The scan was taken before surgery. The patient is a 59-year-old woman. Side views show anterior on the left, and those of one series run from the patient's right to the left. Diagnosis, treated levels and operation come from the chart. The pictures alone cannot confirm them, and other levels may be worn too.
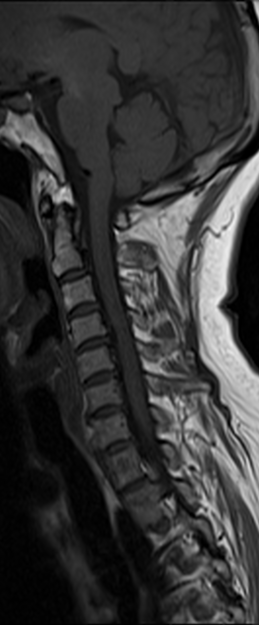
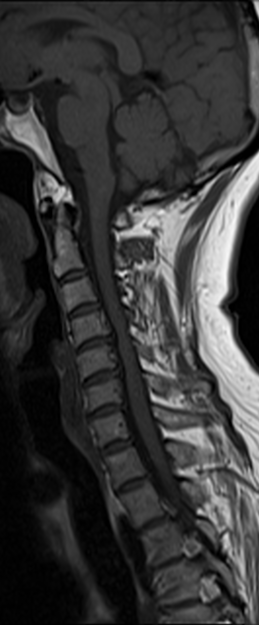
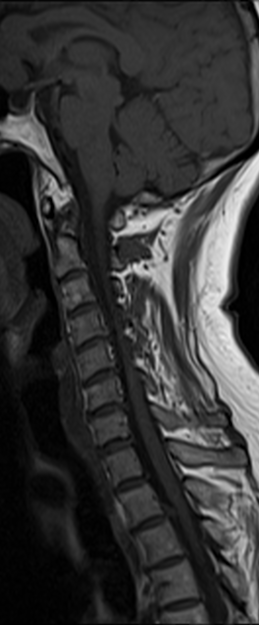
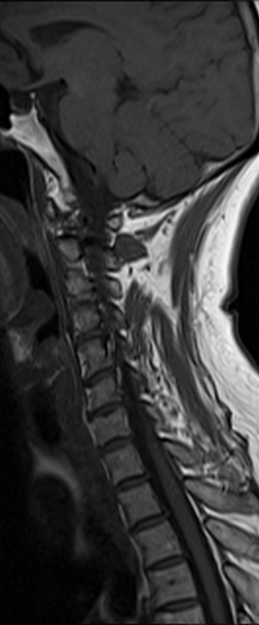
Images 1 to 4: sagittal T1 MRI.
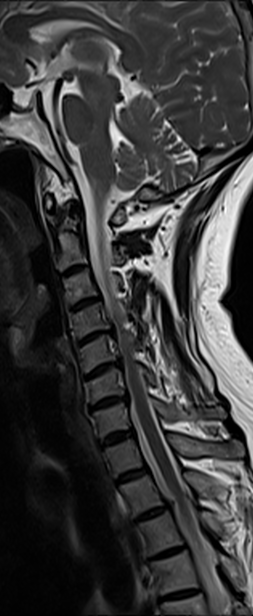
Image 5: sagittal T2 MRI.
{"study": "cervical spine", "clinical_diagnosis": "spondylosis of the cervical spine", "levels": ["C4-5", "C5-6"], "operation": "anterior discectomy and fusion"}